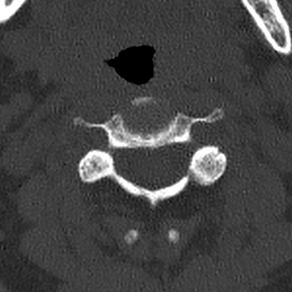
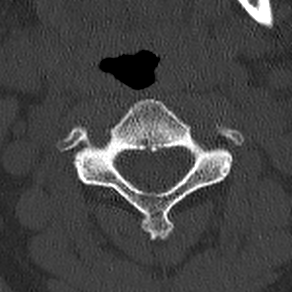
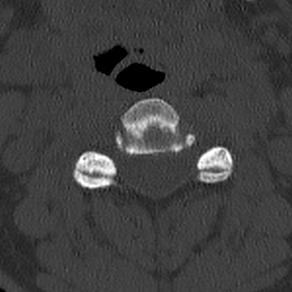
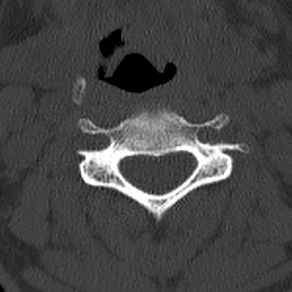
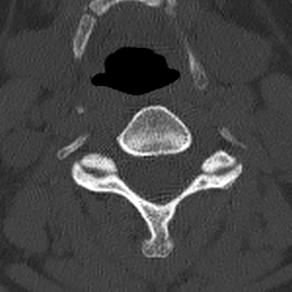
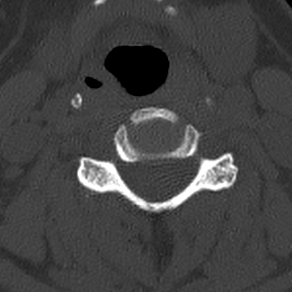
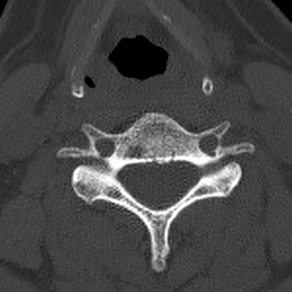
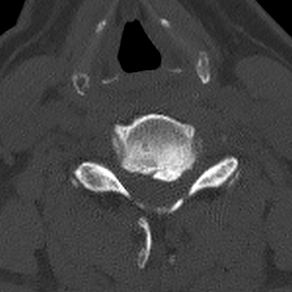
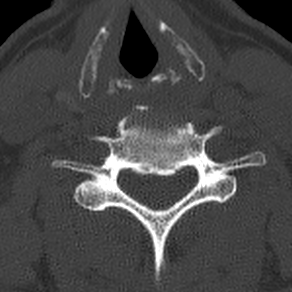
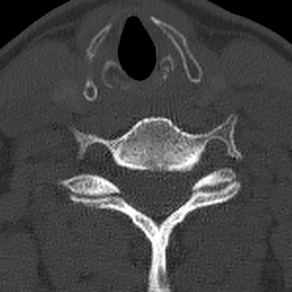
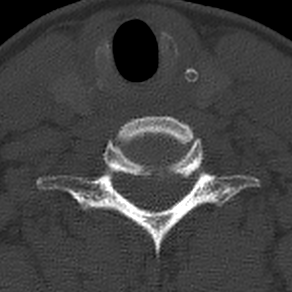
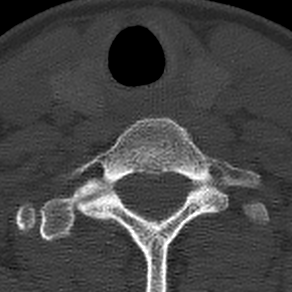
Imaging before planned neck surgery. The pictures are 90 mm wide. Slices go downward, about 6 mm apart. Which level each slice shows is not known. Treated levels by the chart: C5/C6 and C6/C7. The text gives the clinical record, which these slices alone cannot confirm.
This is an axial CT of the neck. The patient has symptomatic cervical spondylosis.